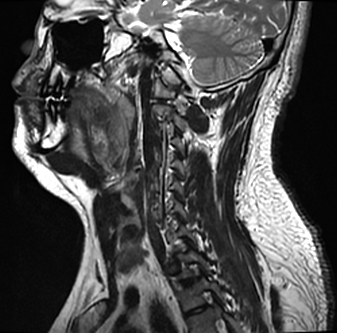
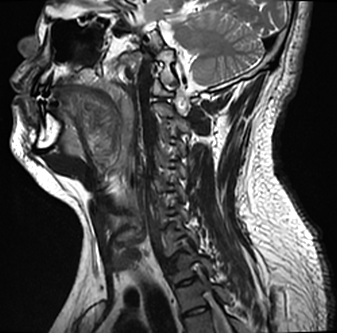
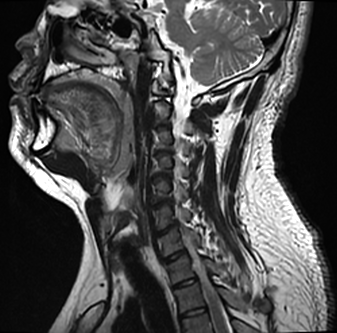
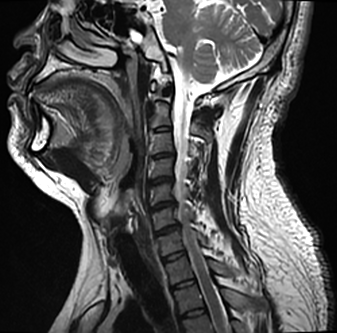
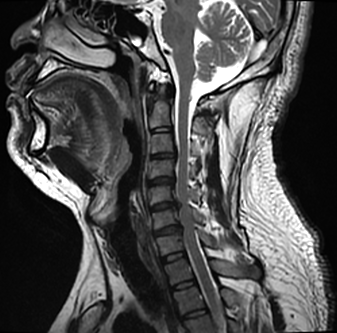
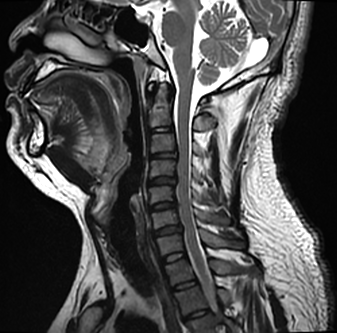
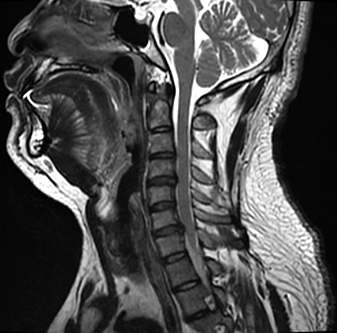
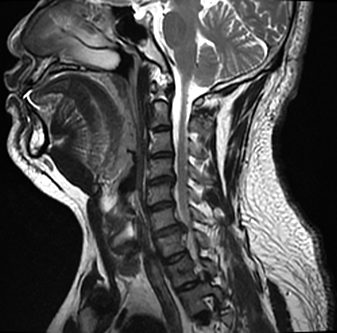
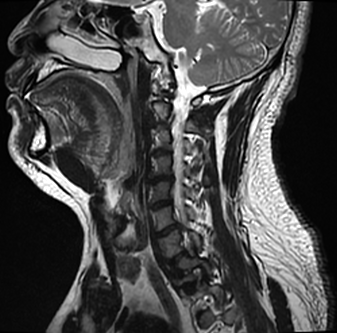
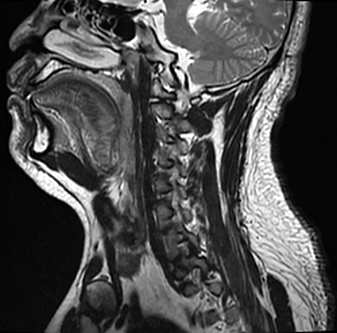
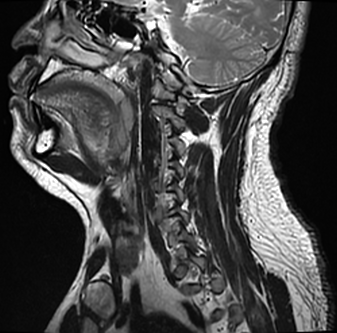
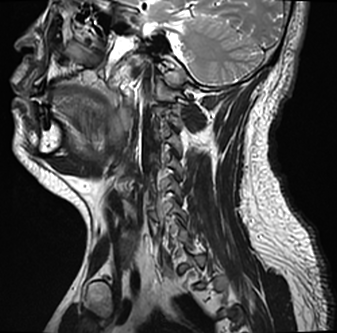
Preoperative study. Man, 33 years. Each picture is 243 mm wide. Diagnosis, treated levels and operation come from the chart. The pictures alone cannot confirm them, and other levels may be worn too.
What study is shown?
This is a T2-weighted MRI in the sagittal plane of the neck.
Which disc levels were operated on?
C5/C6 and C6/C7.
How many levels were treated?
Two levels.
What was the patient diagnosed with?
Cervical spondylosis.
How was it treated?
Treatment: anterior discectomy and fusion, C5/C6 and C6/C7.